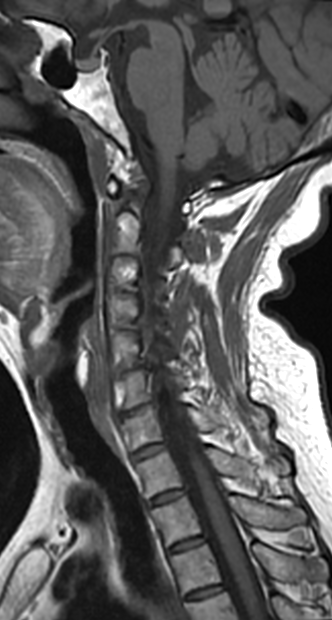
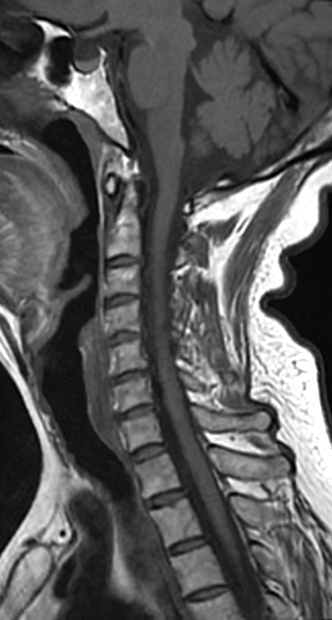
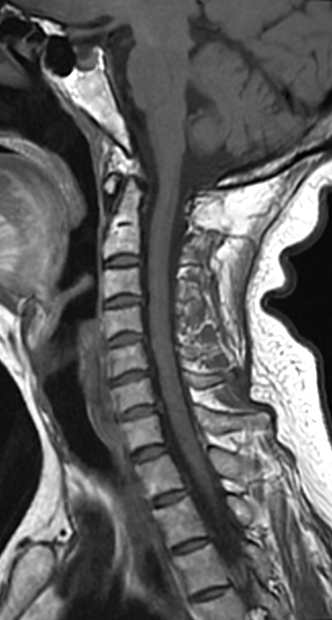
Images 1 to 3: sagittal T1 MRI.
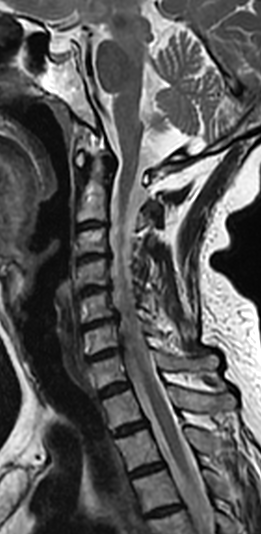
Image 4: sagittal T2-weighted MRI.
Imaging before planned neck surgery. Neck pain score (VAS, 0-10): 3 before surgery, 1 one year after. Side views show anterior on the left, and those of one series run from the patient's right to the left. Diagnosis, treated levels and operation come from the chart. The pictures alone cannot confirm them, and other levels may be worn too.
- Clinical diagnosis: cervical spondylosis.
- Surgery treated C5-6 and C6-7.